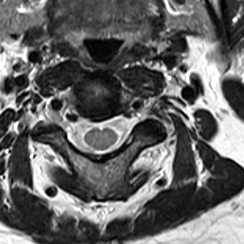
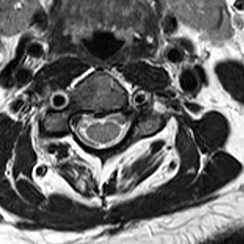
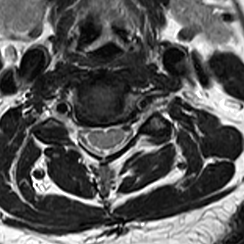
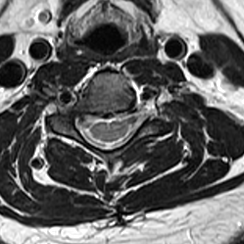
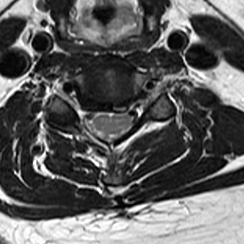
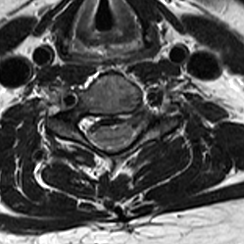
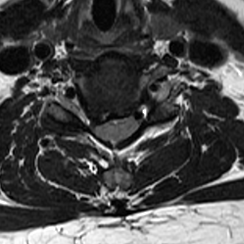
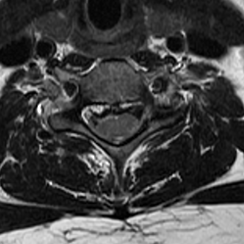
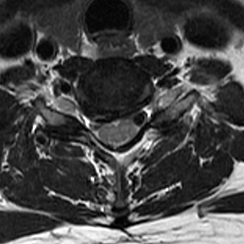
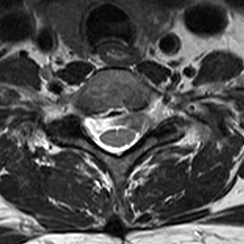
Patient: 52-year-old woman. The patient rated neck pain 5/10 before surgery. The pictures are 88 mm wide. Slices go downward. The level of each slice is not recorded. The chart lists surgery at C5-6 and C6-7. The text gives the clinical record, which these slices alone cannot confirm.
{"study": "transverse T2 MRI", "clinical_diagnosis": "cervical spondylosis", "operation": "anterior cervical corpectomy and fusion (ACCF)"}